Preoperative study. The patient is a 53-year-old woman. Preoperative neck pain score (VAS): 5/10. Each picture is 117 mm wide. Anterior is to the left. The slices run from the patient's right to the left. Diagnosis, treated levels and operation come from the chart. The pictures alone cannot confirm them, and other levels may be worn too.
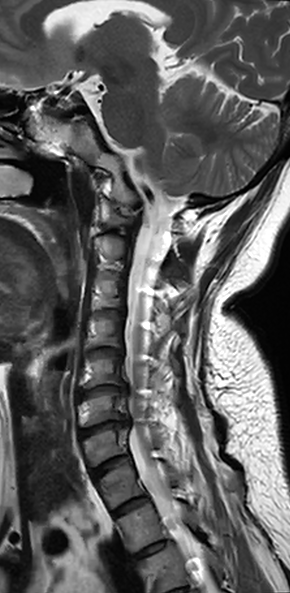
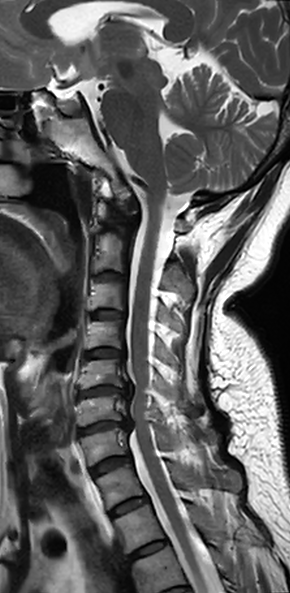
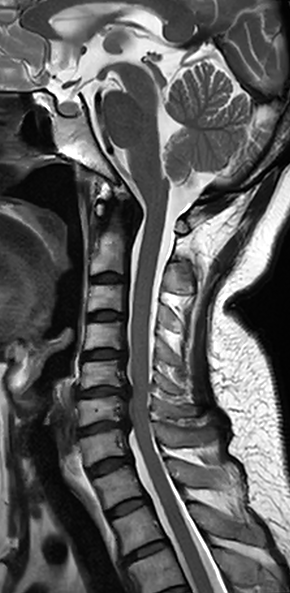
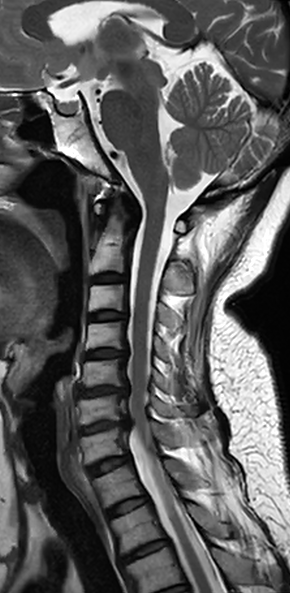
Study: This is a T2-weighted MRI in the sagittal plane of the neck.
The patient has cervical spondylosis. Surgery treated C5-C6 and C6-C7. Treatment: anterior cervical discectomy and fusion (ACDF), C5-C6 and C6-C7.